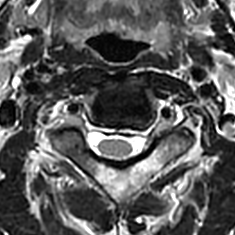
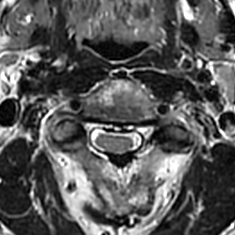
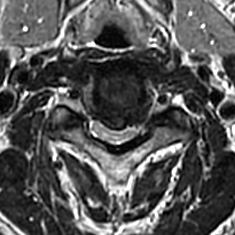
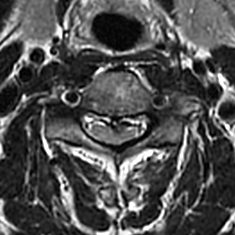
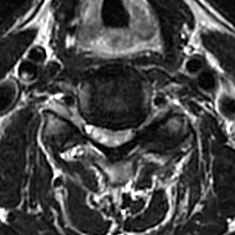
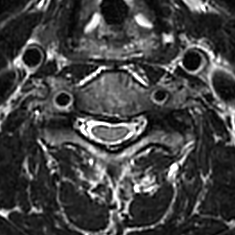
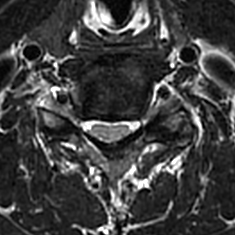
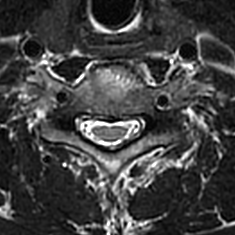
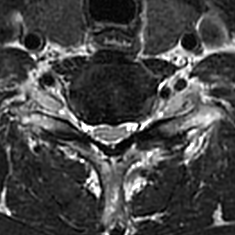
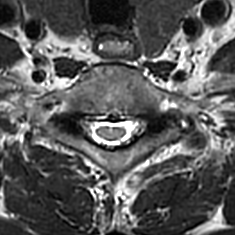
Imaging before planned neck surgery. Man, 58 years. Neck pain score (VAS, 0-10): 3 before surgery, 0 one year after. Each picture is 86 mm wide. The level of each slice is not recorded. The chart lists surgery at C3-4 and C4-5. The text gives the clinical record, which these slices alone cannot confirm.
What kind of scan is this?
T2-weighted MRI in the axial plane of the cervical spine.
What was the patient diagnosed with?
Spondylosis of the cervical spine.
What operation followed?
The patient went on to anterior cervical discectomy and fusion.